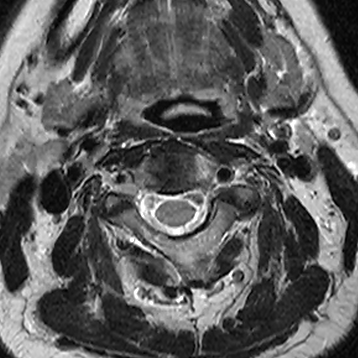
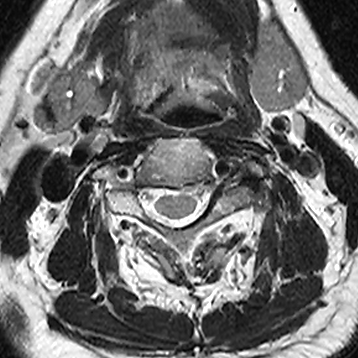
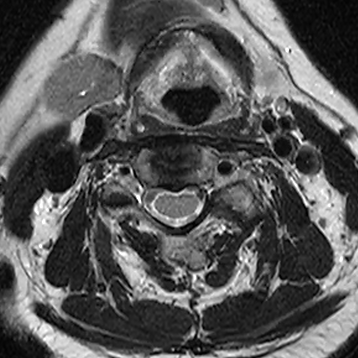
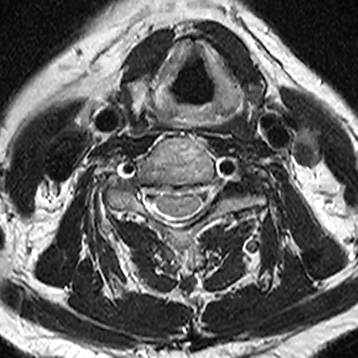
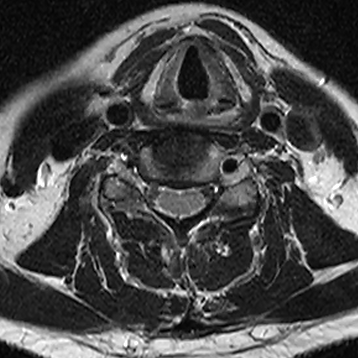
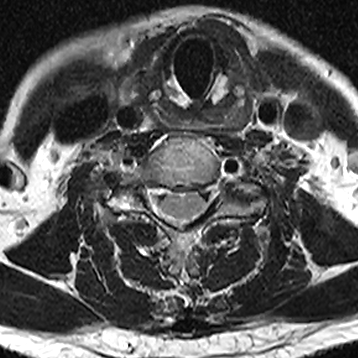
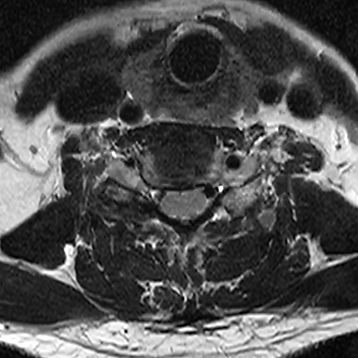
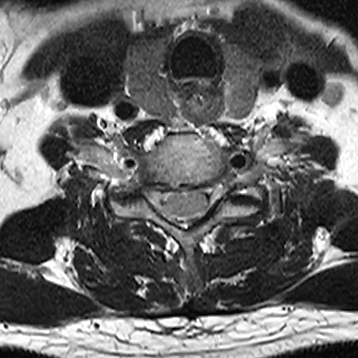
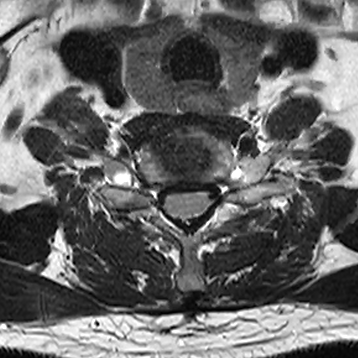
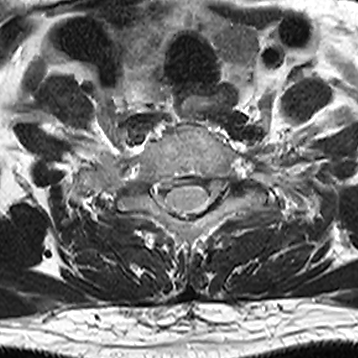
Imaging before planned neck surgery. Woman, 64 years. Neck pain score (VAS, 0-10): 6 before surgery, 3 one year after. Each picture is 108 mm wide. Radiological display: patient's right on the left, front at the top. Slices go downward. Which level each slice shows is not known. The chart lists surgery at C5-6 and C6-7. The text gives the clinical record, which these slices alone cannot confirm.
T2-weighted MRI in the axial plane of the cervical spine. Clinical diagnosis: spondylosis of the cervical spine. Treatment: anterior cervical discectomy and fusion (ACDF).